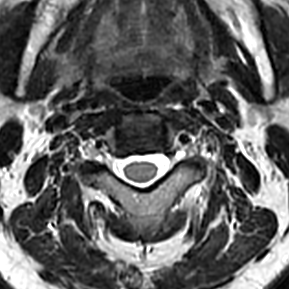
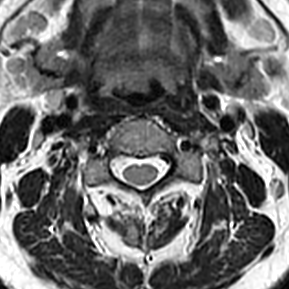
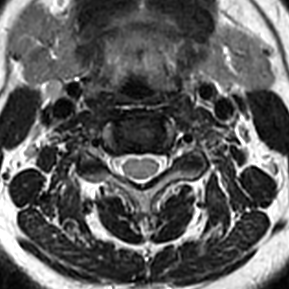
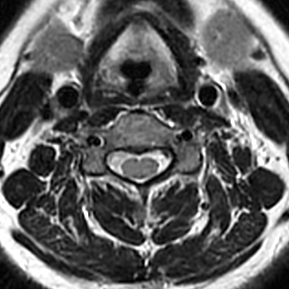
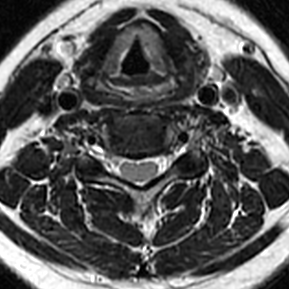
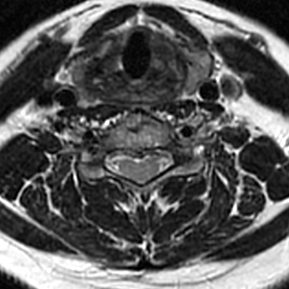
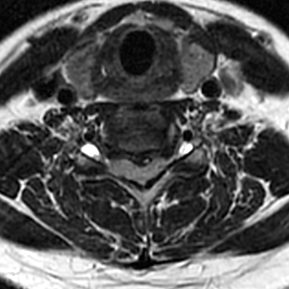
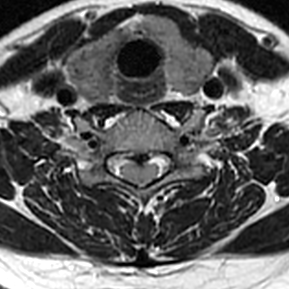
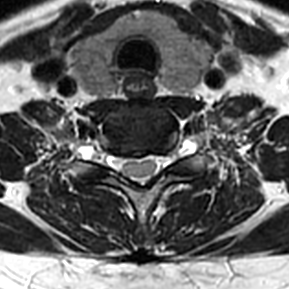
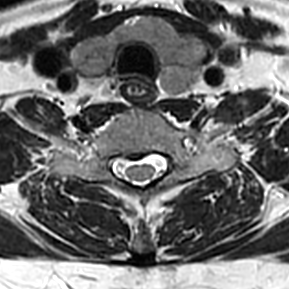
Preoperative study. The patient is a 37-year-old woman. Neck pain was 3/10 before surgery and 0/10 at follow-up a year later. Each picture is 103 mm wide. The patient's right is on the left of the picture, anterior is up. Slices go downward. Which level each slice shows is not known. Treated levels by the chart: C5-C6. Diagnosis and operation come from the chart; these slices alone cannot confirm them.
Axial T2-weighted MRI of the cervical spine. The clinical diagnosis was spondylosis of the cervical spine. The patient went on to anterior cervical discectomy and fusion.